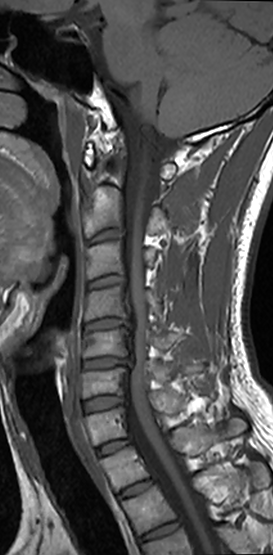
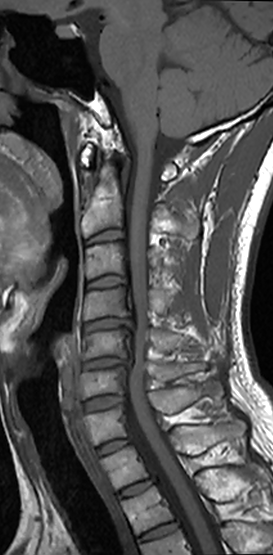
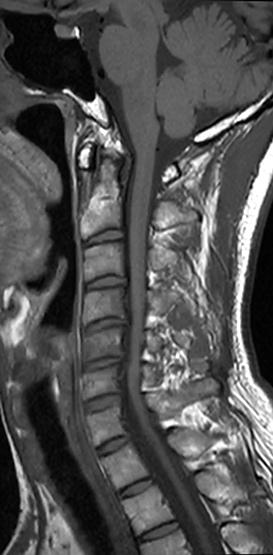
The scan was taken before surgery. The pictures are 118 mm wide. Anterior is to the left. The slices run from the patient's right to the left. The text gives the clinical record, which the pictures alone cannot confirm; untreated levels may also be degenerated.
Study: This is a T1-weighted MRI in the sagittal plane of the neck.
The clinical diagnosis was cervical spondylosis with both myelopathy and radiculopathy. Surgery treated C4/C5 and C5/C6. The patient went on to ACCF of C5, which treats C4/C5 and C5/C6.